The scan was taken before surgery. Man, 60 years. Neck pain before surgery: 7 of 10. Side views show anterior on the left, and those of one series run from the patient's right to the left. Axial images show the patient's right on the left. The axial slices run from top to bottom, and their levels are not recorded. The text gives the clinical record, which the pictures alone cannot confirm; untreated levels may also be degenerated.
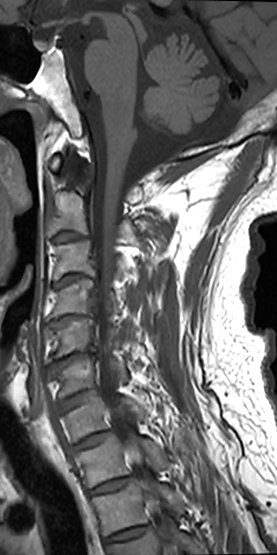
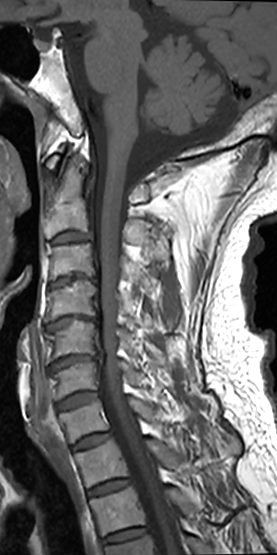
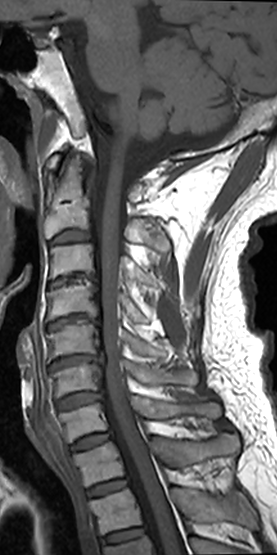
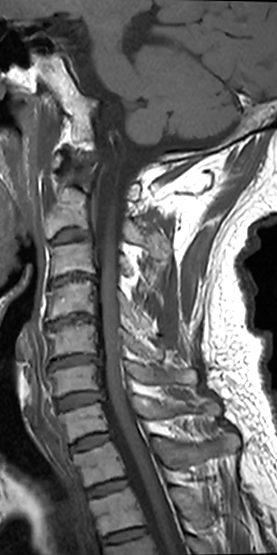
Images 1 to 4: sagittal T1-weighted MRI.
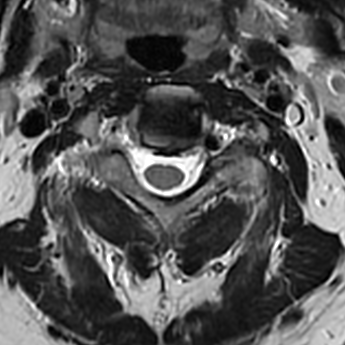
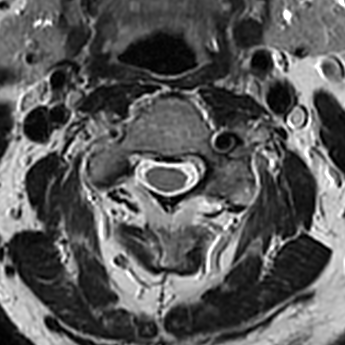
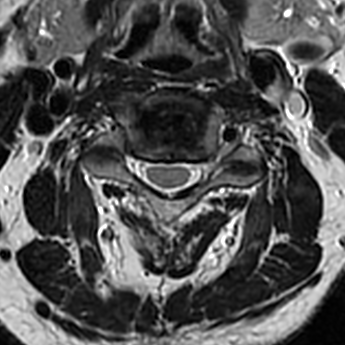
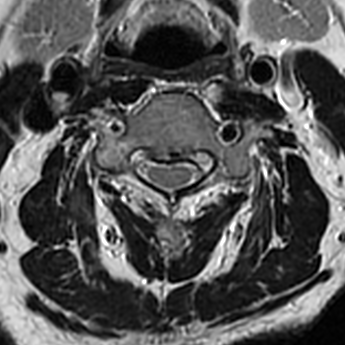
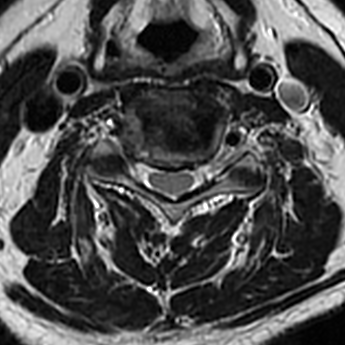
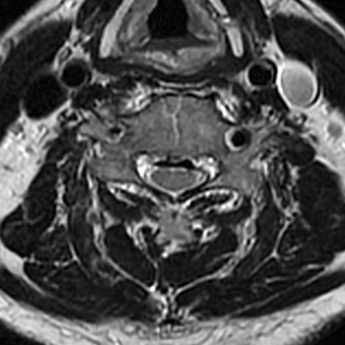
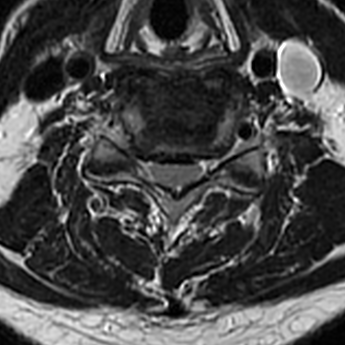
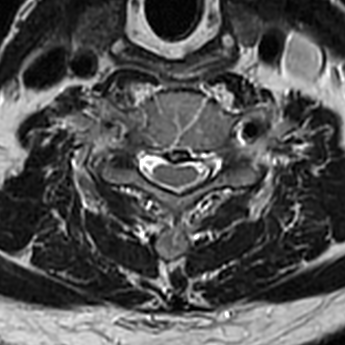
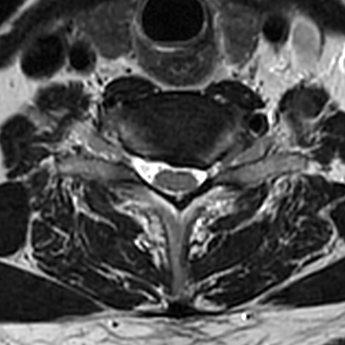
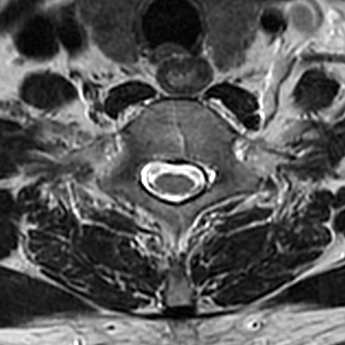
Images 5 to 14: T2-weighted MRI in the axial plane.
- The patient has symptomatic cervical spondylosis.
- Surgery treated C4-5.
- The patient went on to ACDF at C4-5.